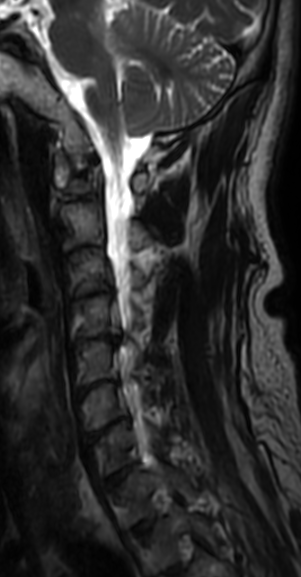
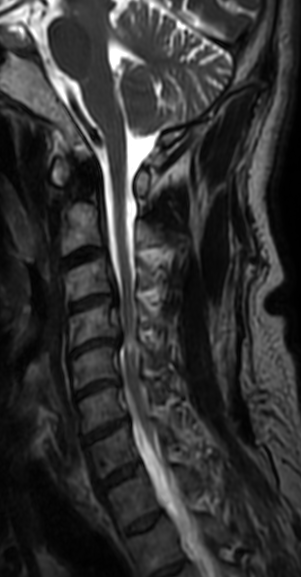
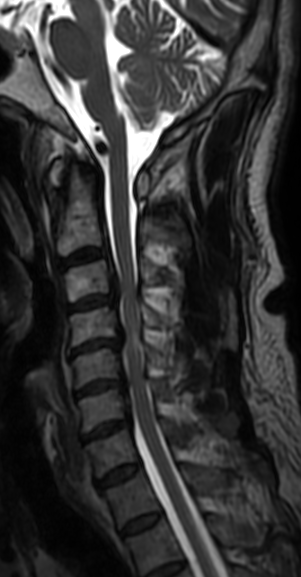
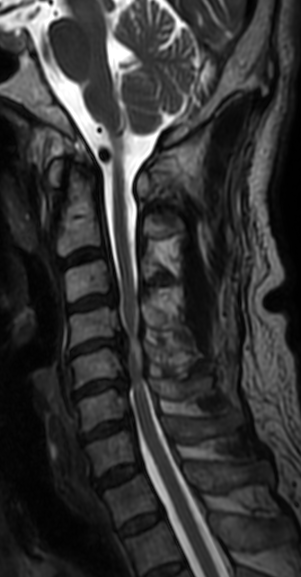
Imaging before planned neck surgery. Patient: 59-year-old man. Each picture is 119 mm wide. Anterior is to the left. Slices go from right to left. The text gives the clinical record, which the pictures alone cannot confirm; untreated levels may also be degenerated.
{"study": "sagittal T2-weighted MRI", "clinical_diagnosis": "spondylosis of the cervical spine", "levels": ["C3-4", "C4-5", "C5-6"], "operation": "anterior cervical discectomy and fusion (ACDF)"}